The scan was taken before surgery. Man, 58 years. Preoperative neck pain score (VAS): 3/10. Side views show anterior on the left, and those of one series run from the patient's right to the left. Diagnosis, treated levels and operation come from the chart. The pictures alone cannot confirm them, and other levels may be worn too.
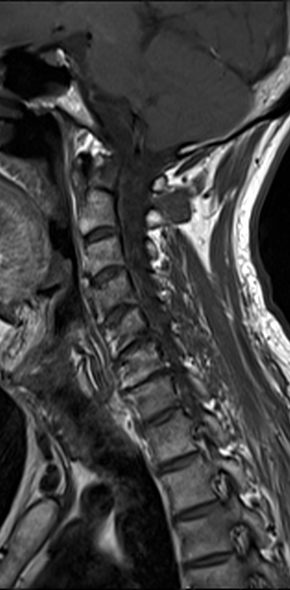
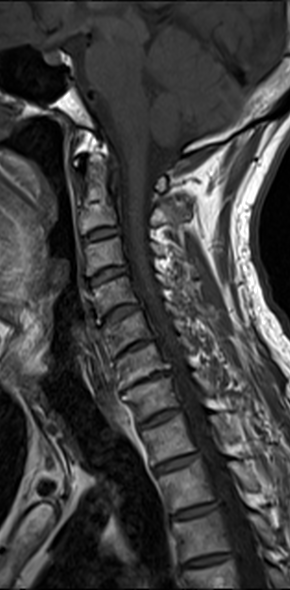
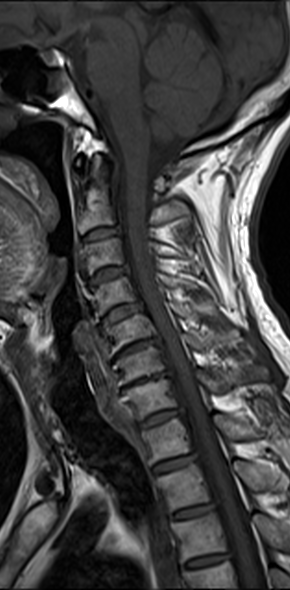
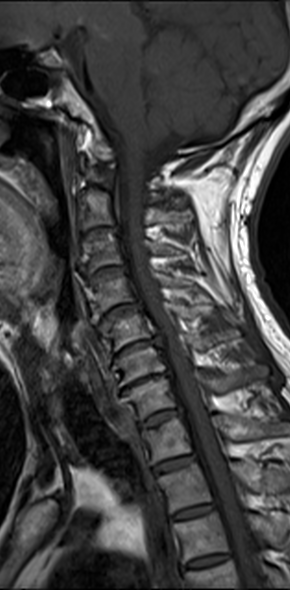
Images 1 to 4: sagittal T1-weighted MRI.
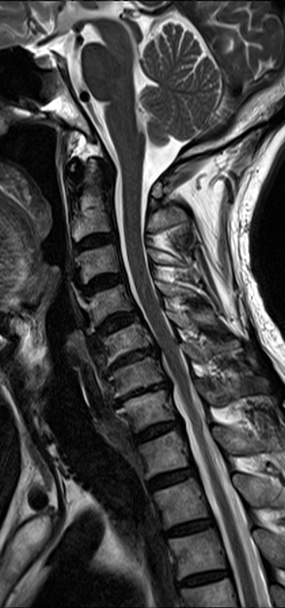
Image 5: T2-weighted MRI in the sagittal plane.
- The patient has symptomatic cervical spondylosis.
- Two disc levels were treated: C4-5 and C5-6.
- The patient went on to anterior corpectomy and fusion of C5, which treats C4-5 and C5-6.